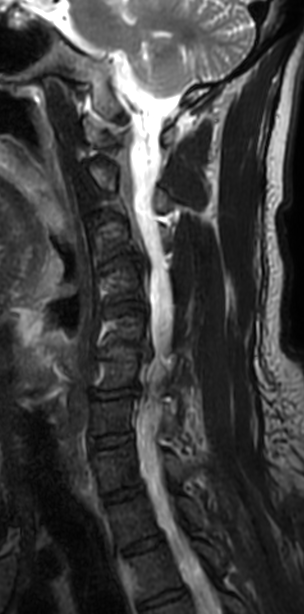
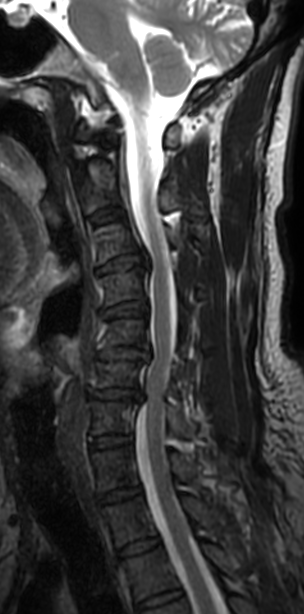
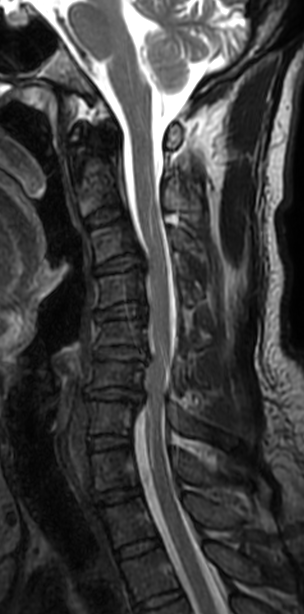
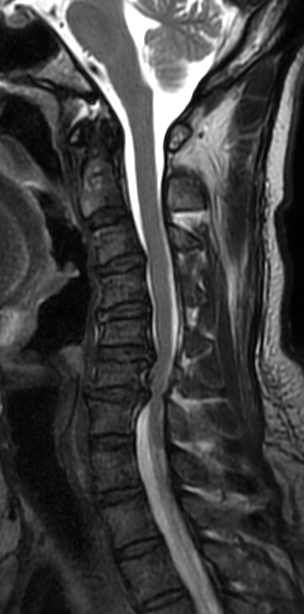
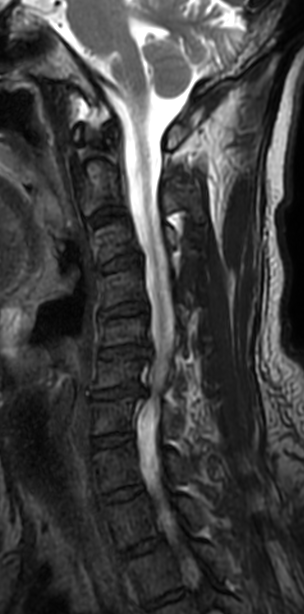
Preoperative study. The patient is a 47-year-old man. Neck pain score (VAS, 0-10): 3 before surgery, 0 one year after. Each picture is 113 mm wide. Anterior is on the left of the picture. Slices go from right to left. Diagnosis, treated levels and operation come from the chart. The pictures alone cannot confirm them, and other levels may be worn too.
This is a T2-weighted MRI in the sagittal plane of the neck. Clinical diagnosis: cervical spondylosis. The treated levels are C5-C6 and C6-C7. Surgery was anterior cervical discectomy and fusion (ACDF) at C5-C6 and C6-C7.